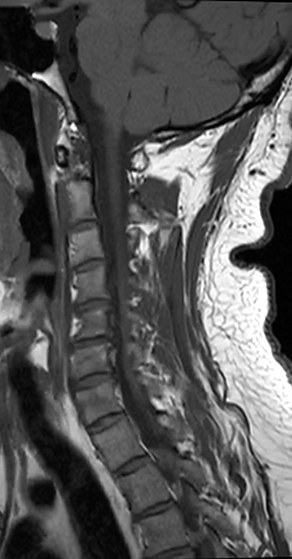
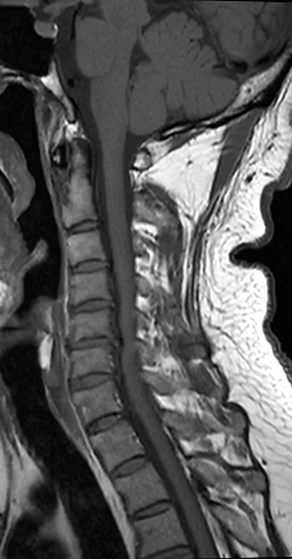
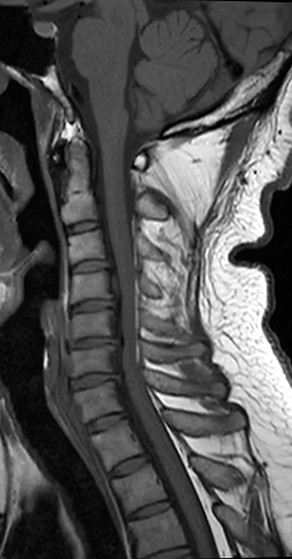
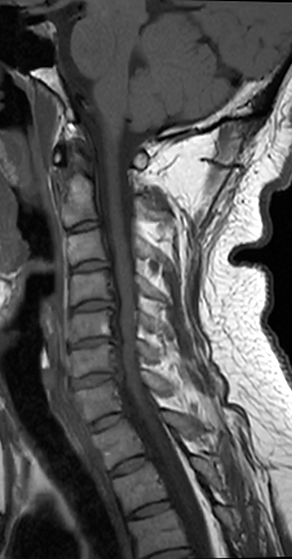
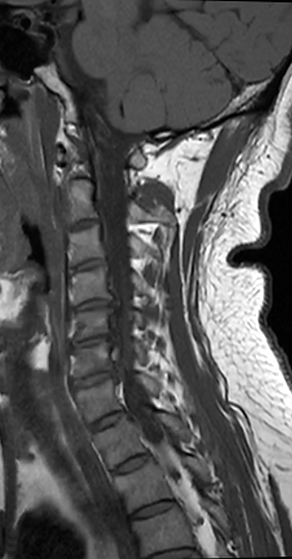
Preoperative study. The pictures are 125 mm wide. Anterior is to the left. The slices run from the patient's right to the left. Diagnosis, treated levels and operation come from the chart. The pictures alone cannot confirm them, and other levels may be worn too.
This is a sagittal T1 MRI of the neck. Diagnosis: cervical spondylotic myeloradiculopathy. Surgery treated C4/C5, C5/C6 and C6/C7. The patient went on to ACDF at C4/C5, C5/C6 and C6/C7.